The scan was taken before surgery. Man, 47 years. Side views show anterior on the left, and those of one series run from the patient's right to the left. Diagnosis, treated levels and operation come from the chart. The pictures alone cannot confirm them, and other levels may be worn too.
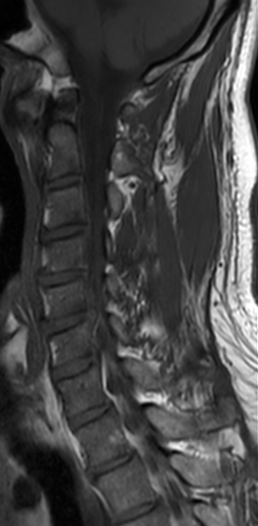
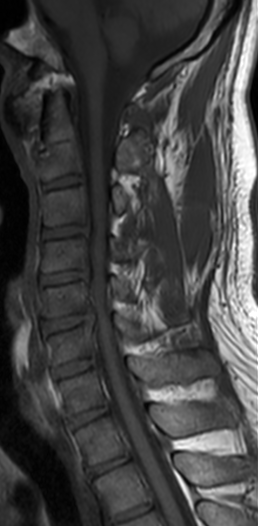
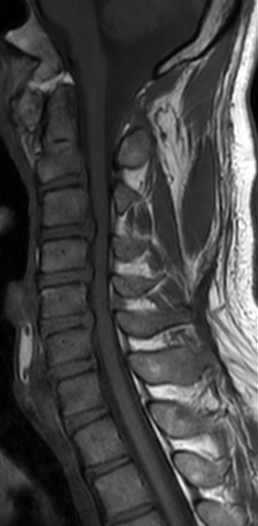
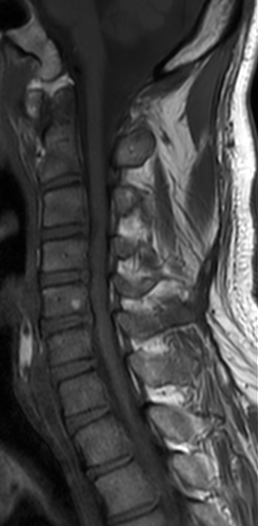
Images 1 to 4: T1-weighted MRI in the sagittal plane.
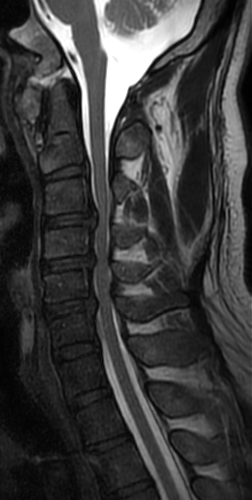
Image 5: sagittal T2-weighted MRI.
Diagnosis: spondylosis of the cervical spine. Surgery treated C3/C4, C4/C5 and C5/C6. Treatment: anterior cervical discectomy and fusion (ACDF), C3/C4, C4/C5 and C5/C6.